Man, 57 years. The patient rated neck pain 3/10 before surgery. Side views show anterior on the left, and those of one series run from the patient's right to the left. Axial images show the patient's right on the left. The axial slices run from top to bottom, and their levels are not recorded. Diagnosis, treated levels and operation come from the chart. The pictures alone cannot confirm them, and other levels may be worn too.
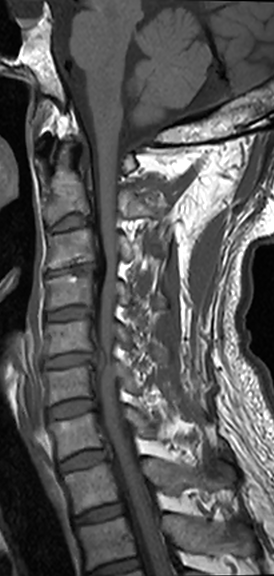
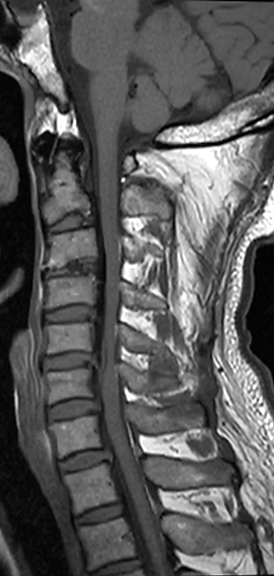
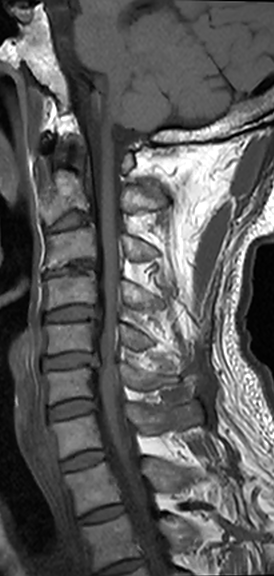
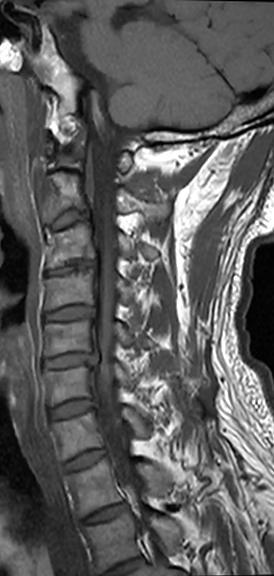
Images 1 to 4: sagittal T1-weighted MRI.
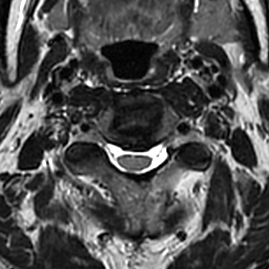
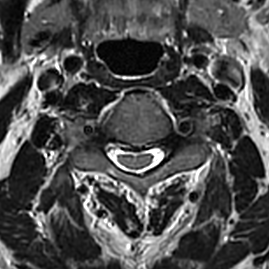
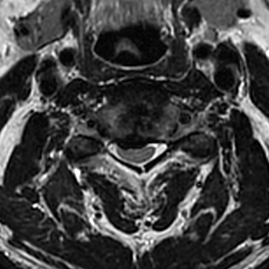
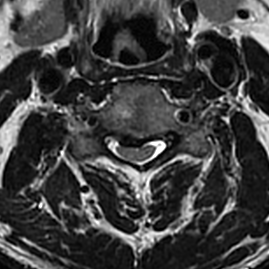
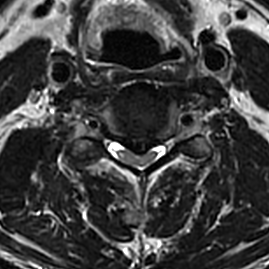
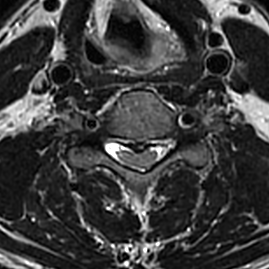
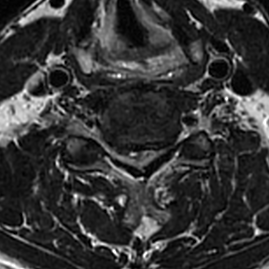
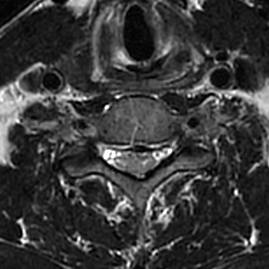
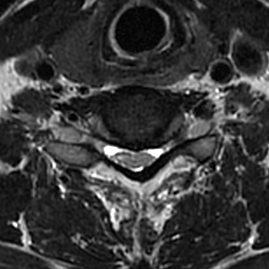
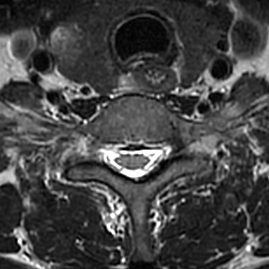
Images 5 to 14: transverse T2 MRI.
- Diagnosis: cervical spondylosis.
- Surgery treated C5/C6.
- Treatment: anterior cervical discectomy and fusion, C5/C6.